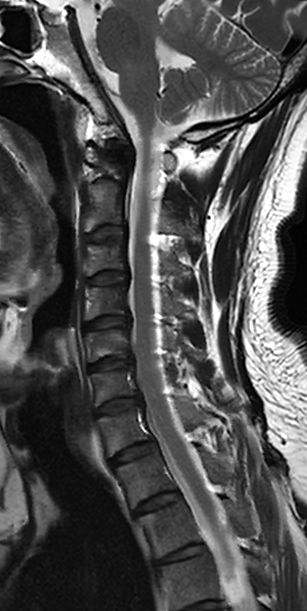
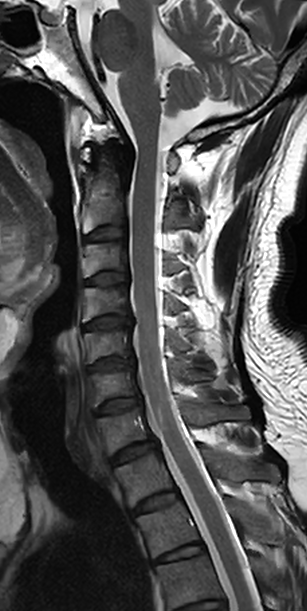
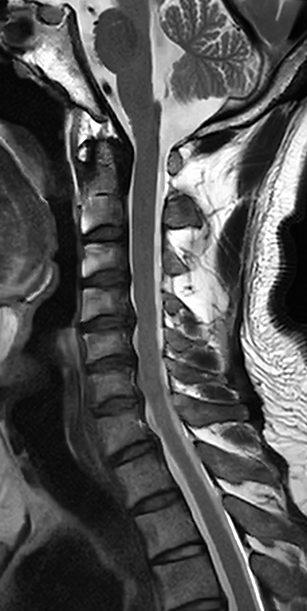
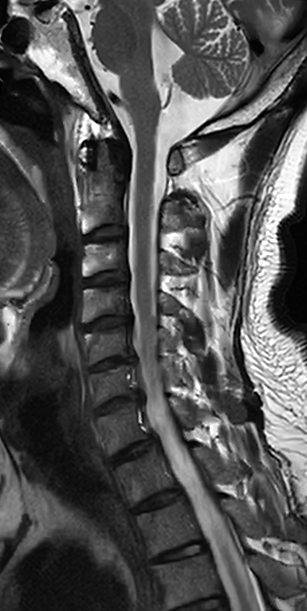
Images 1 to 4: T2-weighted MRI in the sagittal plane.
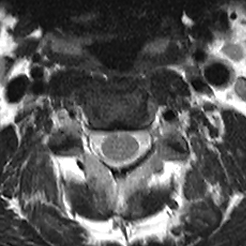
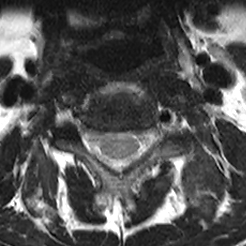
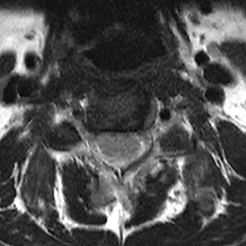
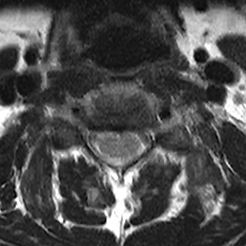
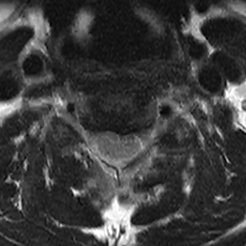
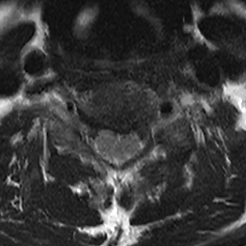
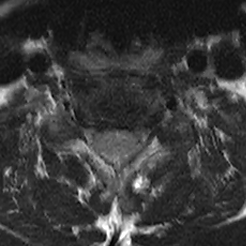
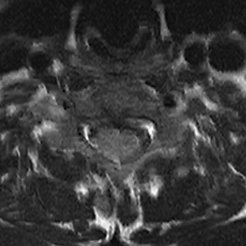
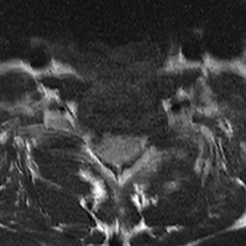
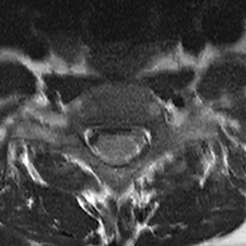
Images 5 to 14: transverse T2 MRI.
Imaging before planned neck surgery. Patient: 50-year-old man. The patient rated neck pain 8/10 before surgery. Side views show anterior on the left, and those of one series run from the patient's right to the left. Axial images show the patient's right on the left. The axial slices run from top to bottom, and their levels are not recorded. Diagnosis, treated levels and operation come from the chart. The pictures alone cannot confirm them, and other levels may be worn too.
Clinical diagnosis: cervical spondylosis. The treated levels are C5/C6 and C6/C7. Surgery was ACDF at C5/C6 and C6/C7.